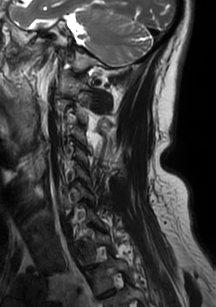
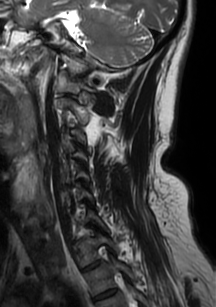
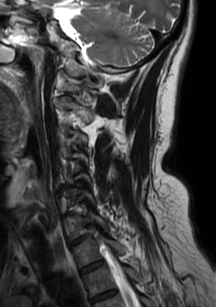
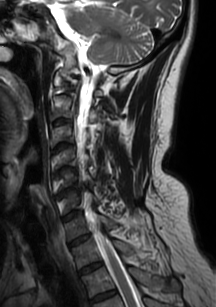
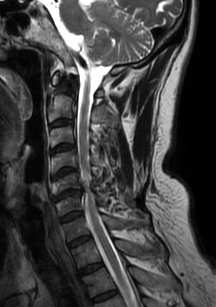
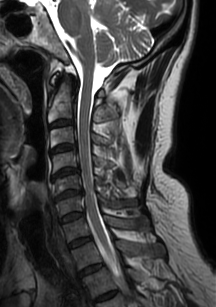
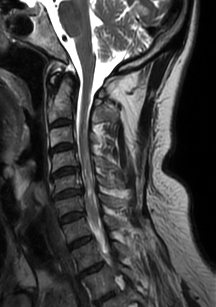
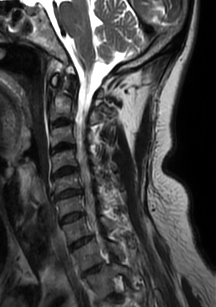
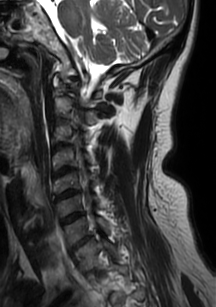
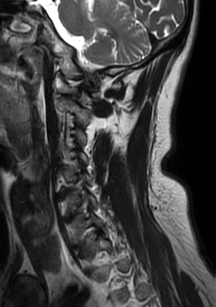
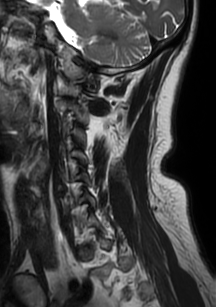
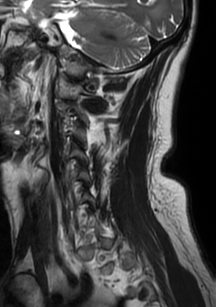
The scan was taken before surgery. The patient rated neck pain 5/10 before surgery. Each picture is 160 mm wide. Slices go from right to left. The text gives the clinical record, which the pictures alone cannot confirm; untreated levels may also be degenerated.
- Cervical spine, T2-weighted MRI in the sagittal plane.
- The clinical diagnosis was cervical spondylosis.
- The treated level is C5-6.
- Treatment: anterior cervical discectomy and fusion, C5-6.